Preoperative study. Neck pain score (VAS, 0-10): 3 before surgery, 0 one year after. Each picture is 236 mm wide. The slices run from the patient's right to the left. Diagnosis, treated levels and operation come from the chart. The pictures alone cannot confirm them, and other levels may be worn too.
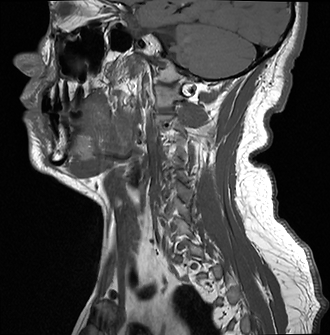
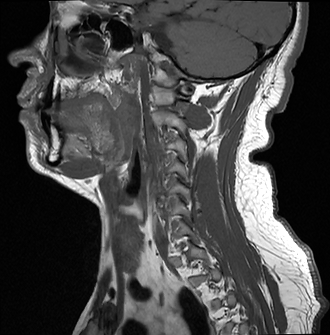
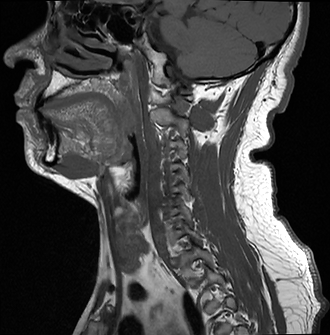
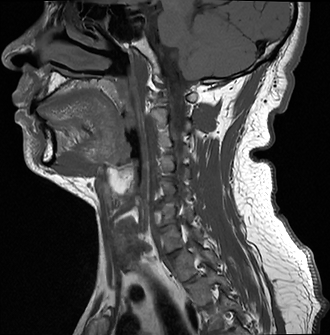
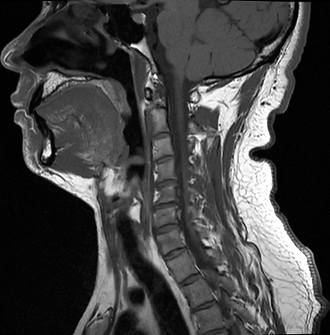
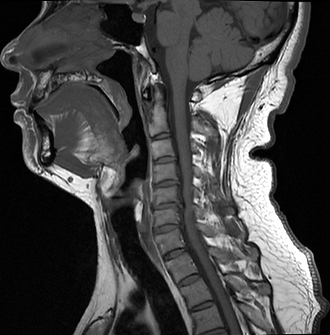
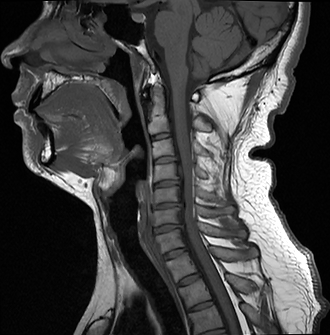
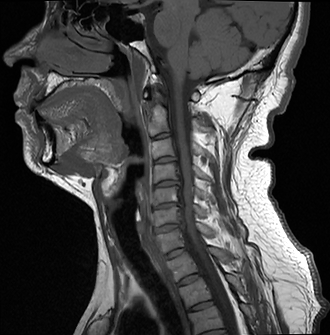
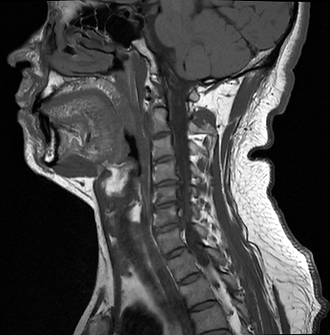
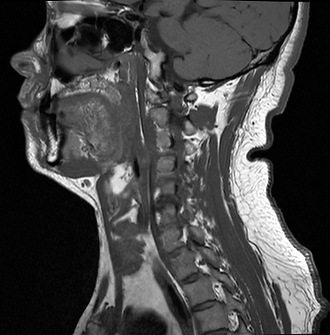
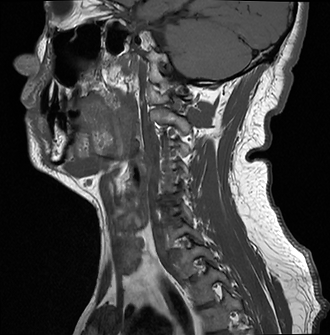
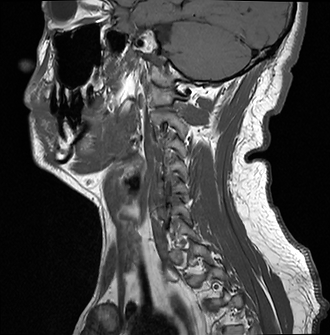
This is a T1-weighted MRI in the sagittal plane of the neck. The patient has mixed cervical spondylotic myelopathy and radiculopathy. The treated levels are C4-C5, C5-C6 and C6-C7. Surgery was anterior discectomy and fusion at C4-C5, C5-C6 and C6-C7.